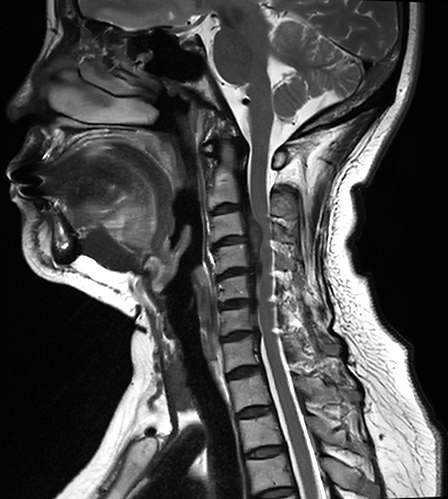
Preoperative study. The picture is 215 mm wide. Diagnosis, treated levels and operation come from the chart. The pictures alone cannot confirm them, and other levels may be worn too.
{"study": "sagittal T2-weighted MRI", "clinical_diagnosis": "symptomatic cervical spondylosis", "levels": ["C4-5"], "operation": "anterior cervical corpectomy and fusion"}